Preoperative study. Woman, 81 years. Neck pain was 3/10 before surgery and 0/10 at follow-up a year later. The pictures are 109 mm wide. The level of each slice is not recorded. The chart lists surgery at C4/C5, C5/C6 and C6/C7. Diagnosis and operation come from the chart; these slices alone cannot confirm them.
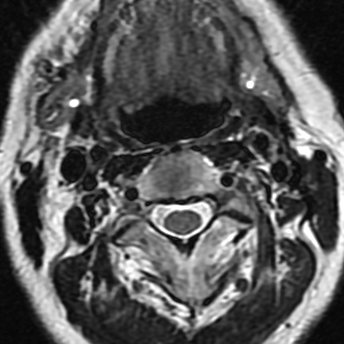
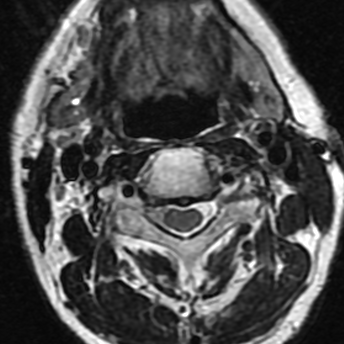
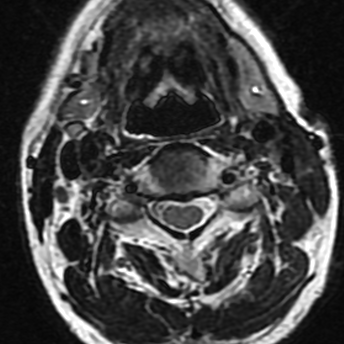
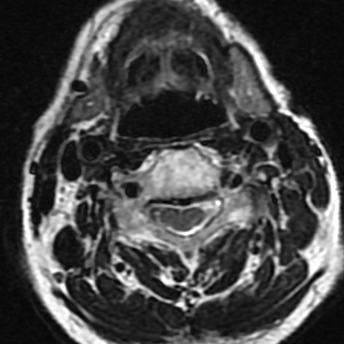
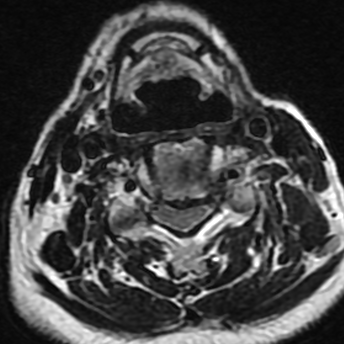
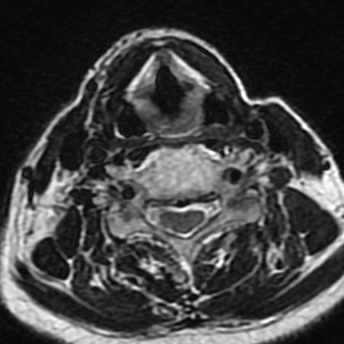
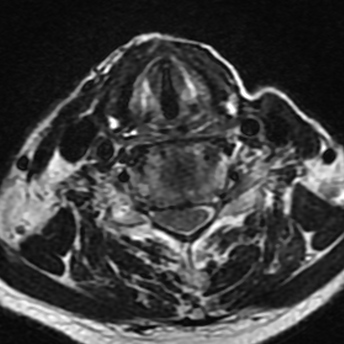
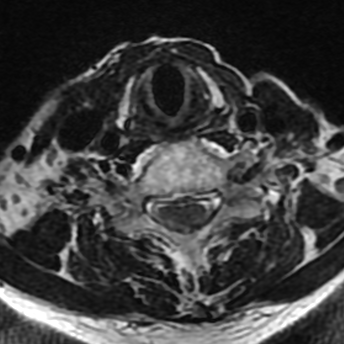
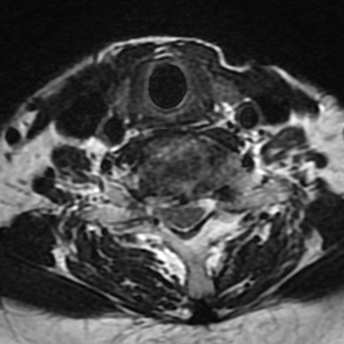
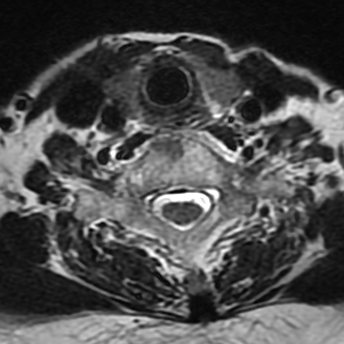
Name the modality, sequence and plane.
Cervical spine, transverse T2 MRI.
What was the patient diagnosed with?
Spondylosis of the cervical spine.
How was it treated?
Surgery was anterior cervical discectomy and fusion.